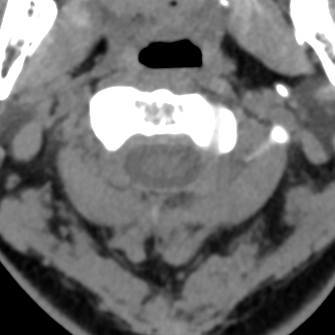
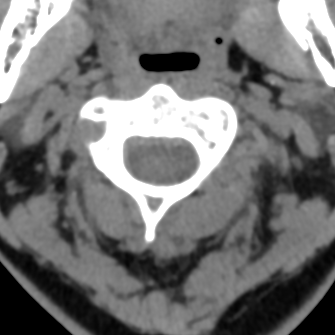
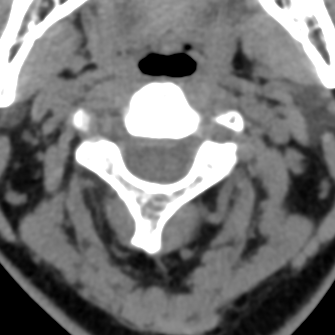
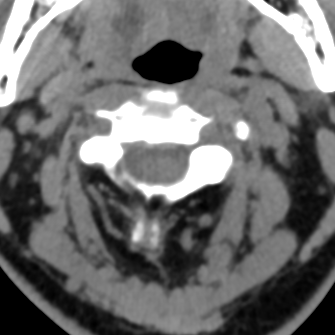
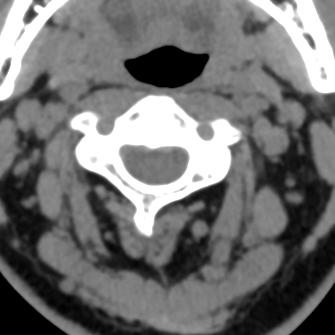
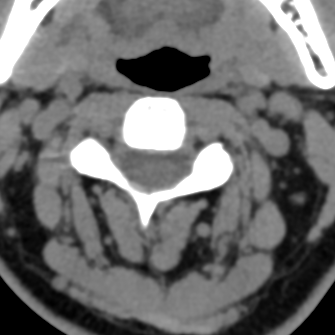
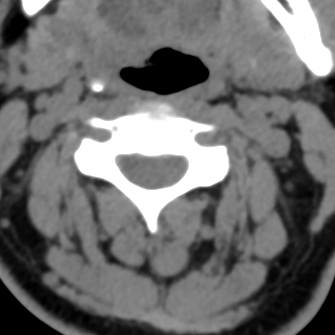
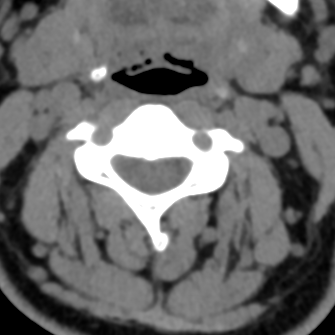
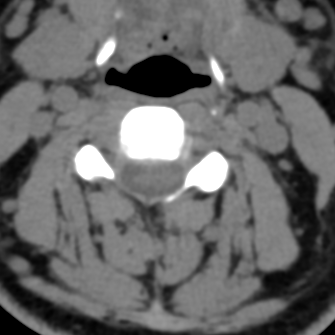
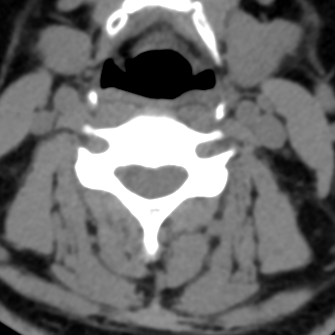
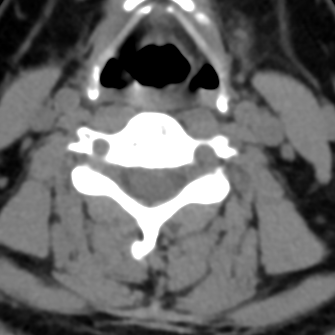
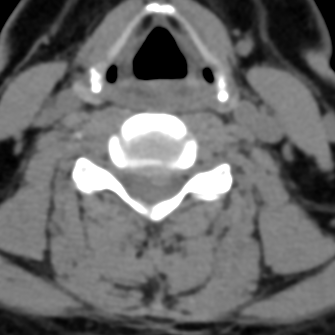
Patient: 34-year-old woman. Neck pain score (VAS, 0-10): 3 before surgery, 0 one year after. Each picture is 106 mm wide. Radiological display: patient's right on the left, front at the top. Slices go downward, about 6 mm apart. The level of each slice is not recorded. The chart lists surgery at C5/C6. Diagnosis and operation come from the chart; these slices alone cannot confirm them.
- Transverse CT of the cervical spine.
- The clinical diagnosis was spondylosis of the cervical spine.